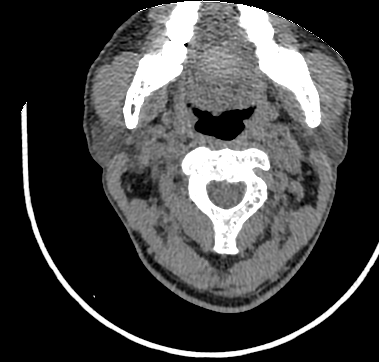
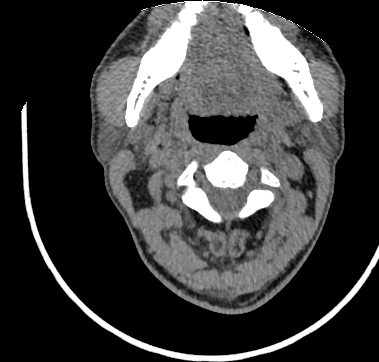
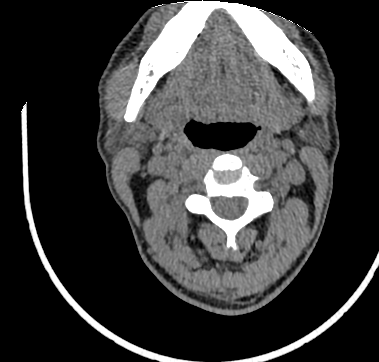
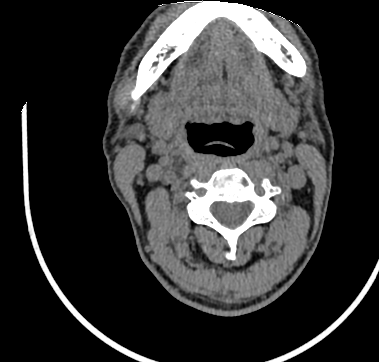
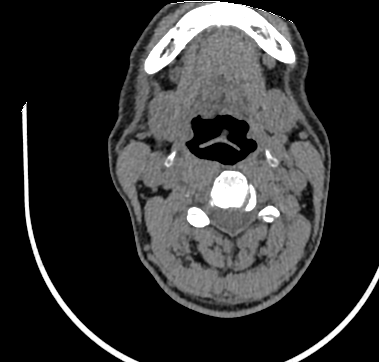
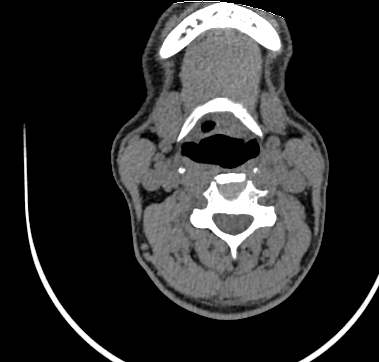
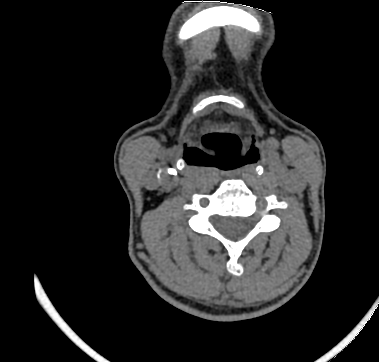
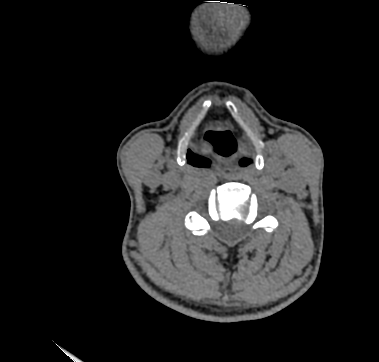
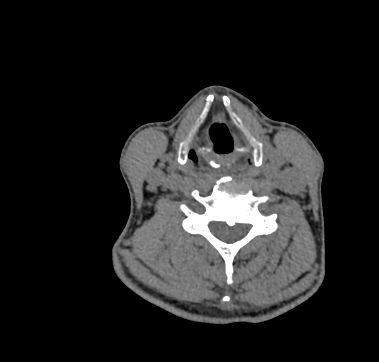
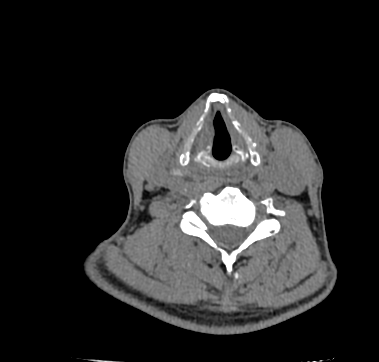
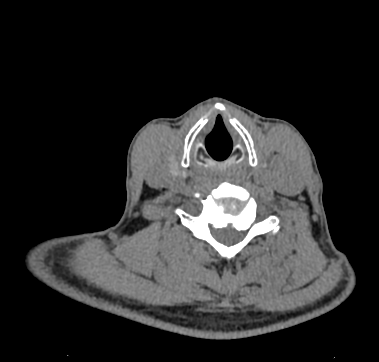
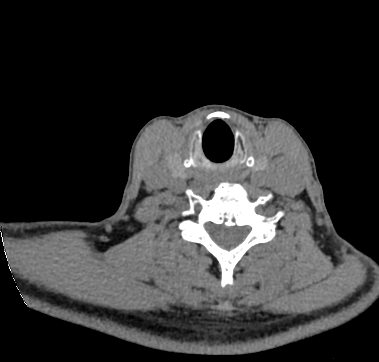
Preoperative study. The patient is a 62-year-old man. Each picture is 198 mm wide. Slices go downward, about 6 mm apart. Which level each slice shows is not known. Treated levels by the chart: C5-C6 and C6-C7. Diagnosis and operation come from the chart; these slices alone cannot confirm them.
This is an axial CT in a soft-tissue window of the neck. The clinical diagnosis was cervical spondylosis.